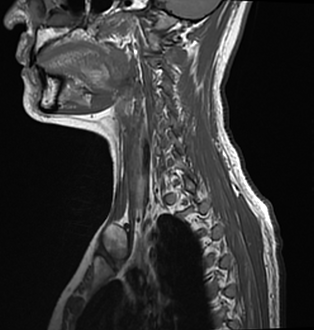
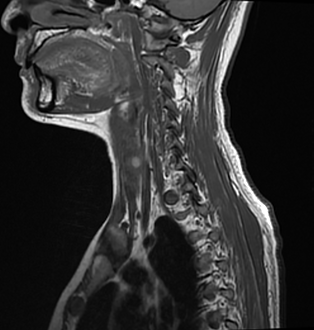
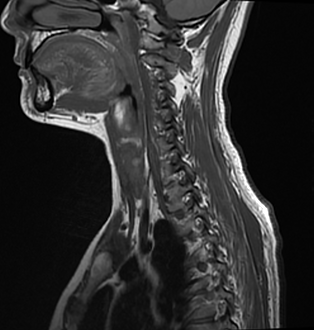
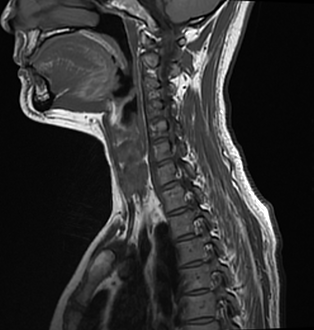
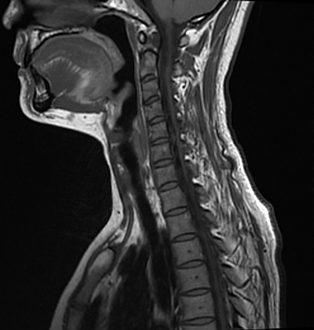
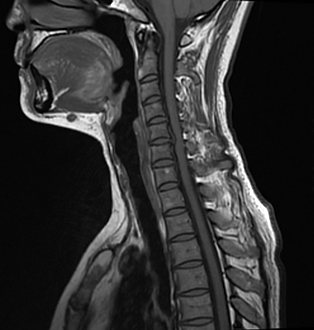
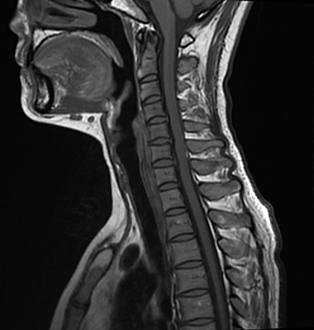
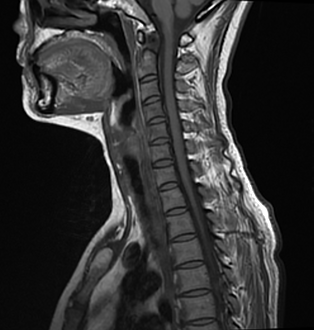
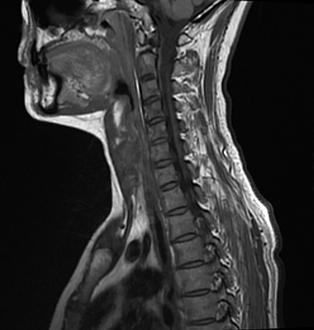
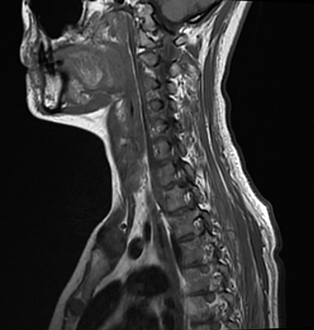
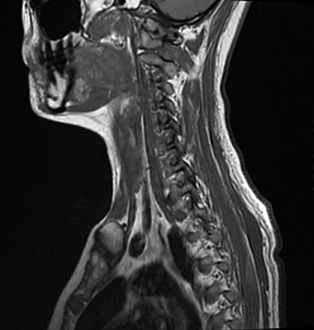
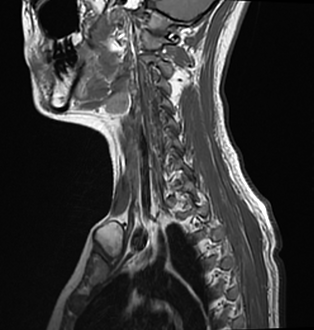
Images 1 to 12: sagittal T1-weighted MRI.
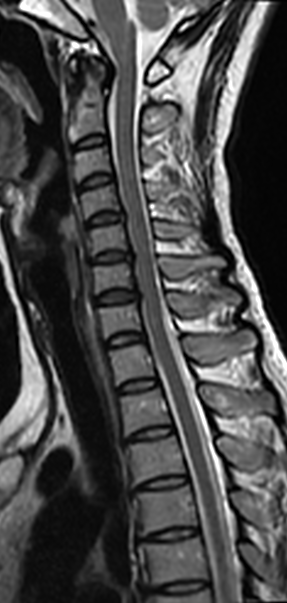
Image 13: sagittal T2-weighted MRI.
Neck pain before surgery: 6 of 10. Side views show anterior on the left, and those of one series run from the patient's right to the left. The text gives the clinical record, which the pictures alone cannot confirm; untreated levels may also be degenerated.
Clinical diagnosis: spondylosis of the cervical spine. Surgery treated C5-6. Treatment: anterior discectomy and fusion, C5-6.